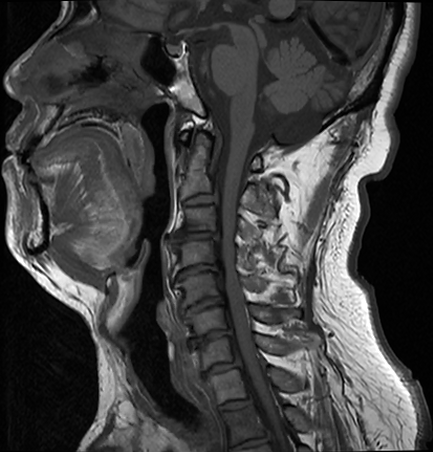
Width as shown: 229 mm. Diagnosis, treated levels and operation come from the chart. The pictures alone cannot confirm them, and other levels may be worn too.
{"study": "sagittal T1 MRI", "clinical_diagnosis": "mixed cervical spondylotic myelopathy and radiculopathy", "levels": ["C4-5"], "operation": "anterior corpectomy and fusion"}